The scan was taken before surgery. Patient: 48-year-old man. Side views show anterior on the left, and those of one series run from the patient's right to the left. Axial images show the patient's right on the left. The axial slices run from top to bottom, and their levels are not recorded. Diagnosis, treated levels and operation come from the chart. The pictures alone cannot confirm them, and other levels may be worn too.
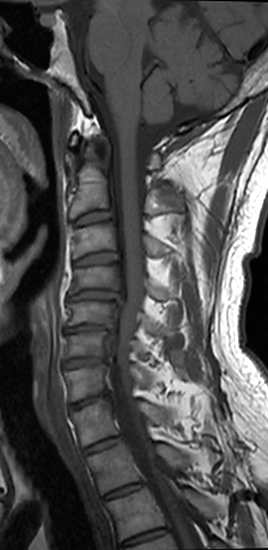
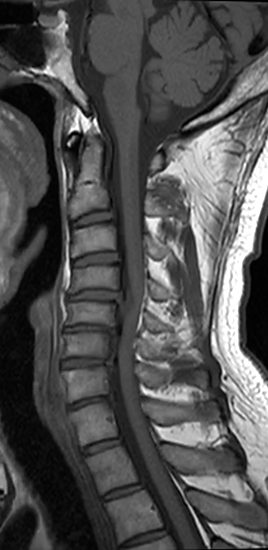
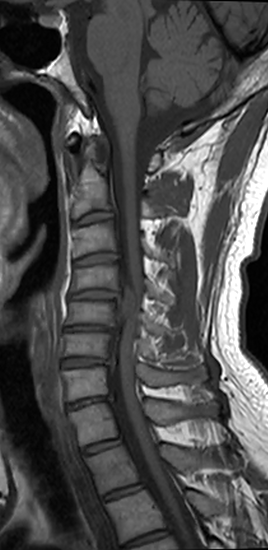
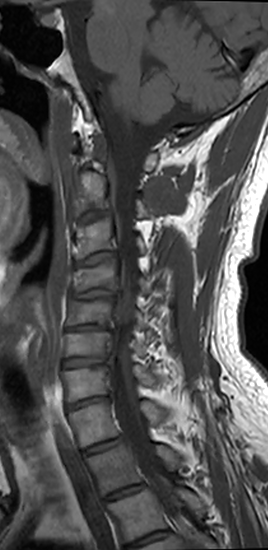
Images 1 to 4: T1-weighted MRI in the sagittal plane.
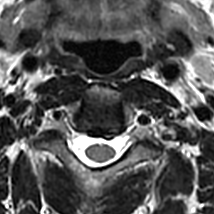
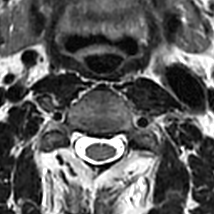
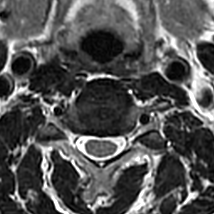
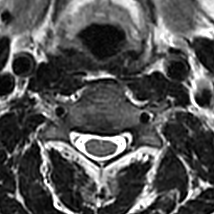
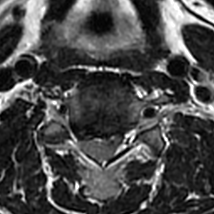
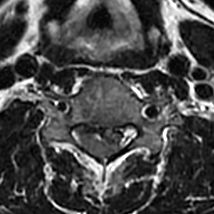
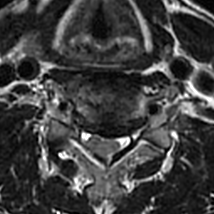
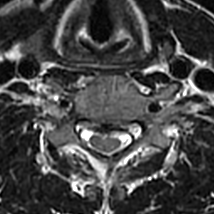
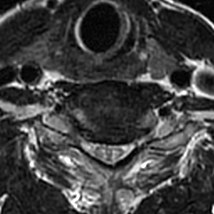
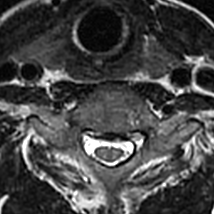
Images 5 to 14: T2-weighted MRI in the axial plane.
The patient has mixed cervical spondylotic myelopathy and radiculopathy. The levels chosen for surgery are C4/C5 and C5/C6. Treatment: anterior corpectomy and fusion of C5 (C4/C5 and C5/C6).